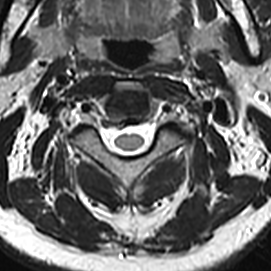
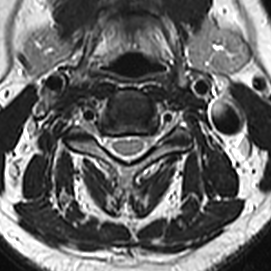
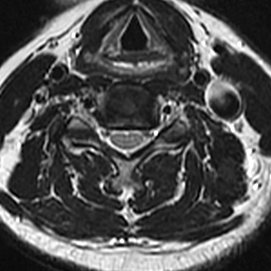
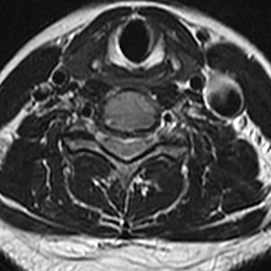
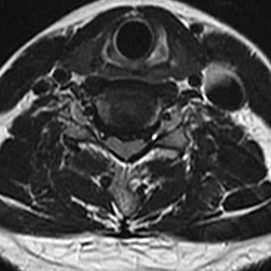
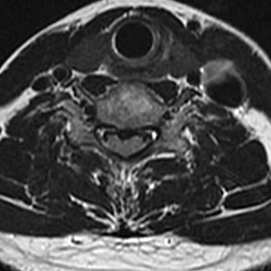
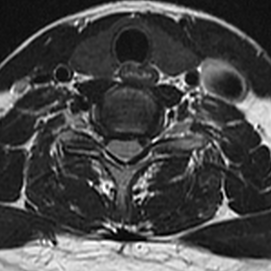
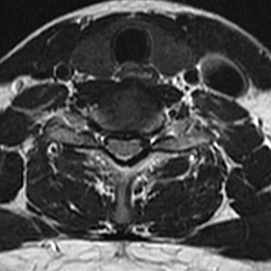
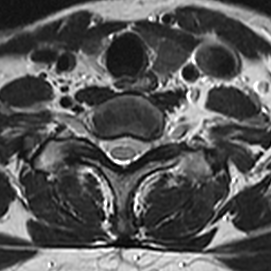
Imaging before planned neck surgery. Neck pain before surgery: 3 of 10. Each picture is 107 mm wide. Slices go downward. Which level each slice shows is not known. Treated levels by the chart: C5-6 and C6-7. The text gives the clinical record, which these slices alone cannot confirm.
Cervical spine, T2-weighted MRI in the axial plane. Diagnosis: cervical spondylosis. Surgery was anterior cervical discectomy and fusion.